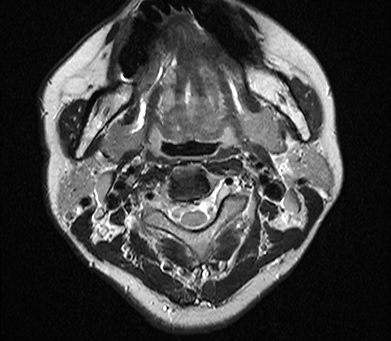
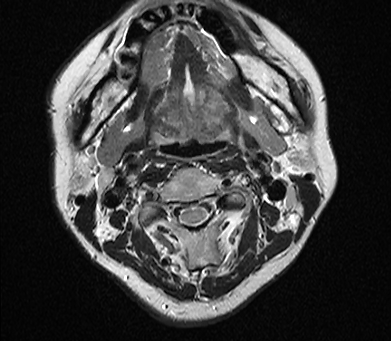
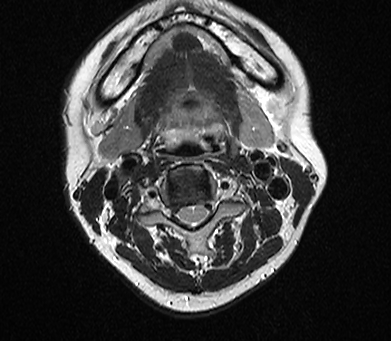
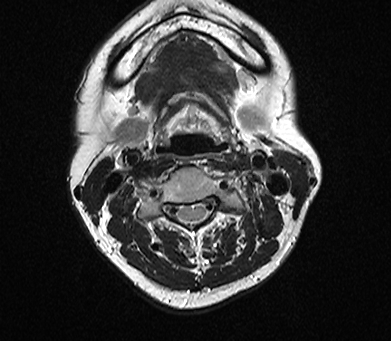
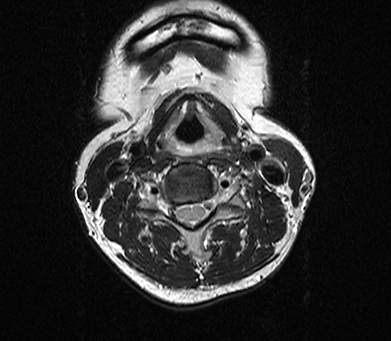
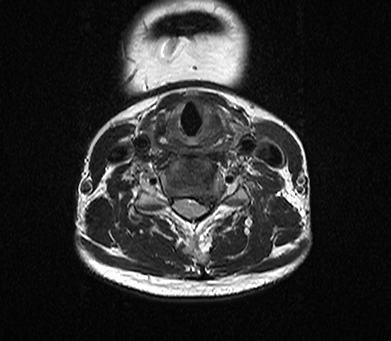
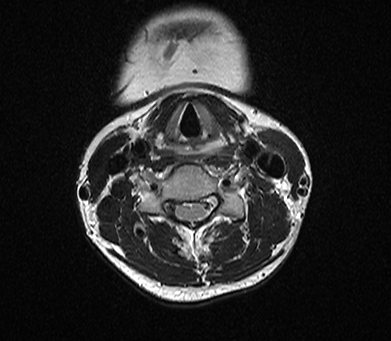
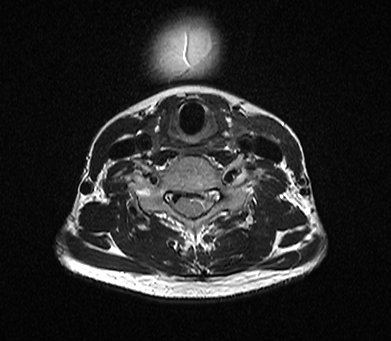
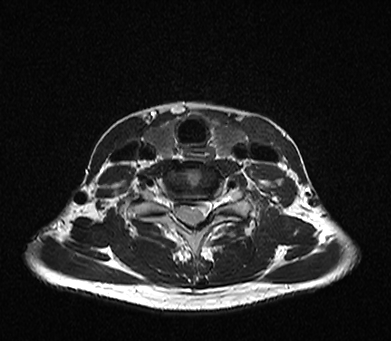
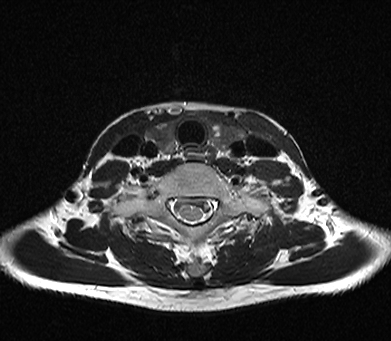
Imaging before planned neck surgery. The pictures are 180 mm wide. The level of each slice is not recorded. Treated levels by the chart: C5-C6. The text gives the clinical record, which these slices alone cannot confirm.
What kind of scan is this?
This is a transverse T2 MRI of the neck.
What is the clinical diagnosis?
Cervical spondylosis.
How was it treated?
Treatment: ACDF.